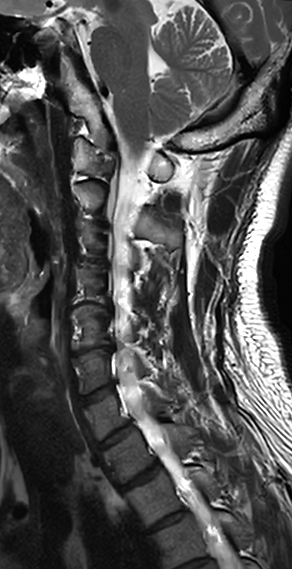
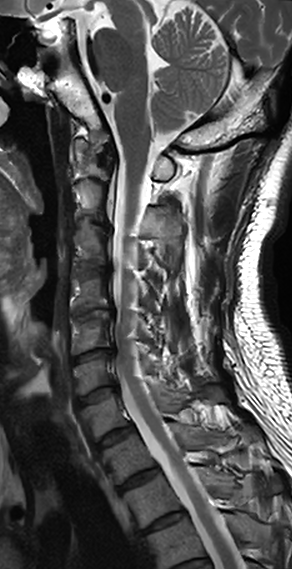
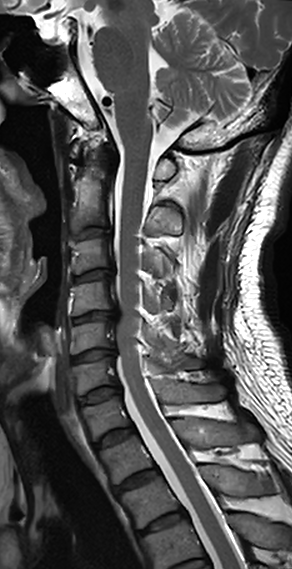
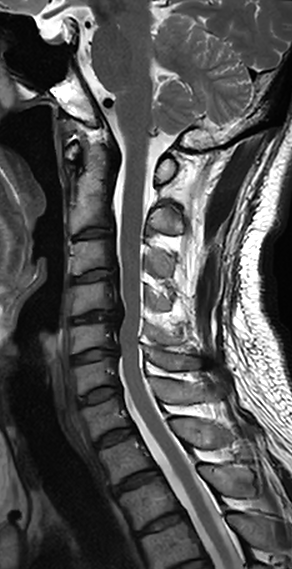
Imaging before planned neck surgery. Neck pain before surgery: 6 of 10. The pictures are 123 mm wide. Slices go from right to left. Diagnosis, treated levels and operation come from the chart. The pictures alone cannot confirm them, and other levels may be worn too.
Study: Cervical spine, sagittal T2-weighted MRI.
The patient has spondylosis of the cervical spine. The levels chosen for surgery are C4-5 and C5-6.